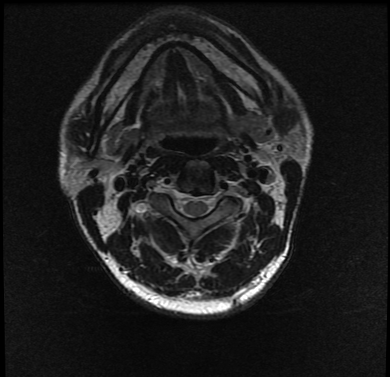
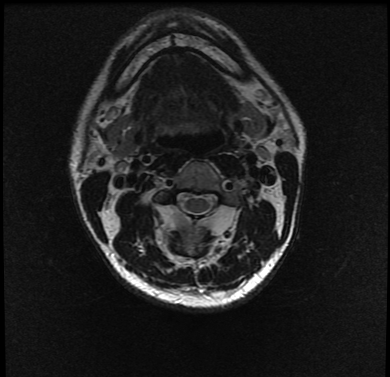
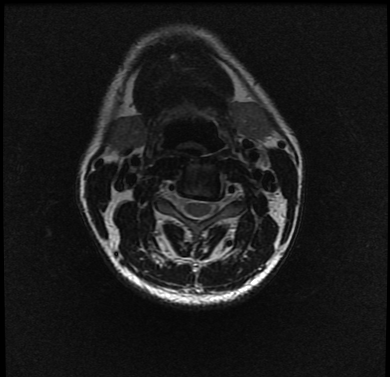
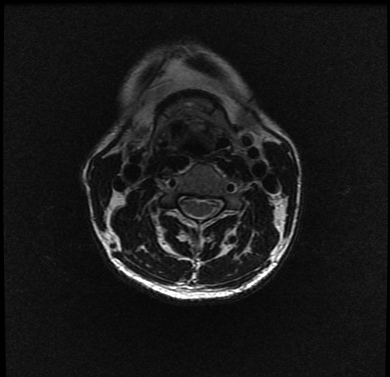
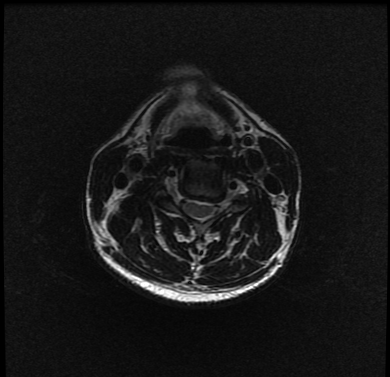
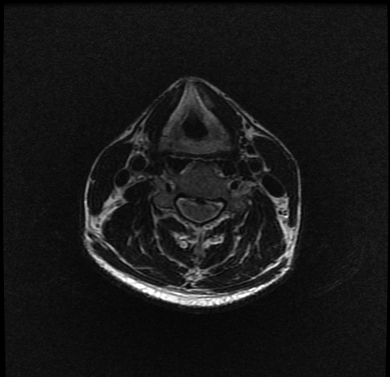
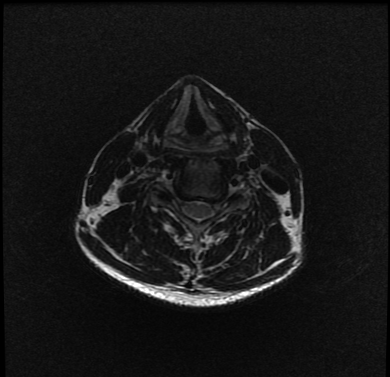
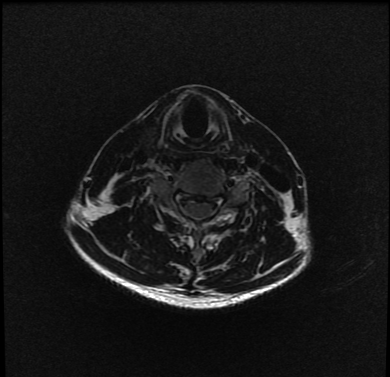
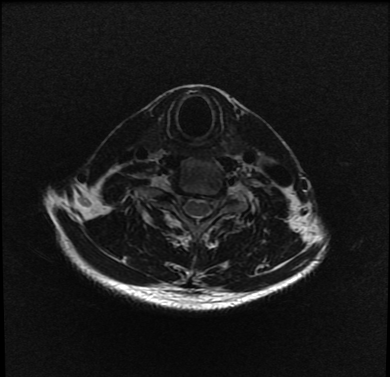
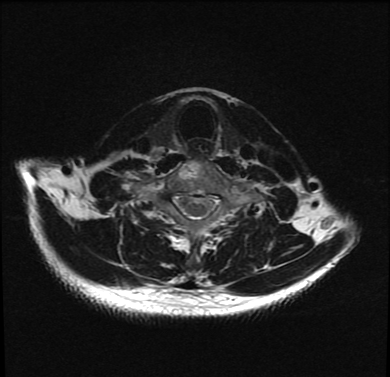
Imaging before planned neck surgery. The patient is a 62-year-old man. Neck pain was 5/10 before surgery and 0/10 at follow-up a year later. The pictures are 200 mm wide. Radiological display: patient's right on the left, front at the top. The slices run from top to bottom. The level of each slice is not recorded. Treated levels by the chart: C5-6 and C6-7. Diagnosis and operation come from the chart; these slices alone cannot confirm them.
T2-weighted MRI in the axial plane of the cervical spine. The patient has cervical spondylosis.